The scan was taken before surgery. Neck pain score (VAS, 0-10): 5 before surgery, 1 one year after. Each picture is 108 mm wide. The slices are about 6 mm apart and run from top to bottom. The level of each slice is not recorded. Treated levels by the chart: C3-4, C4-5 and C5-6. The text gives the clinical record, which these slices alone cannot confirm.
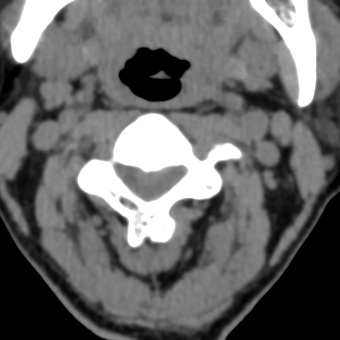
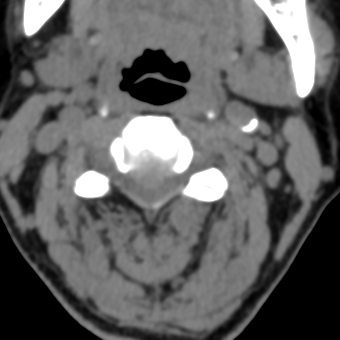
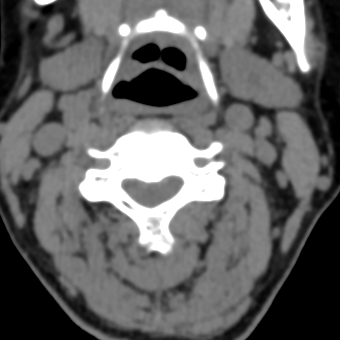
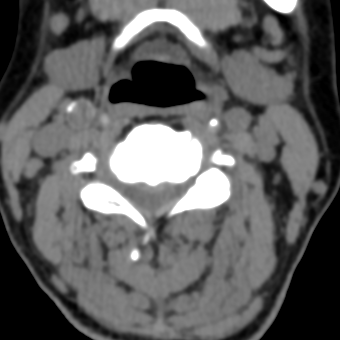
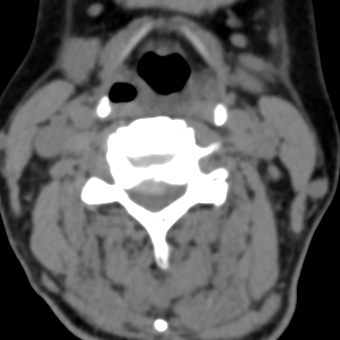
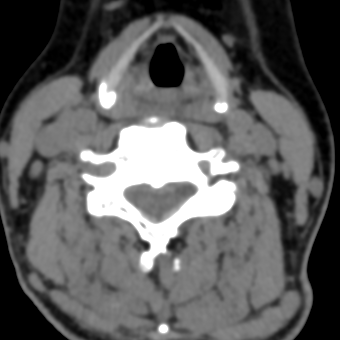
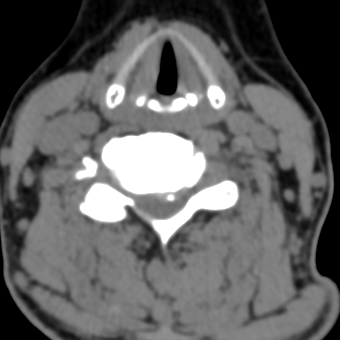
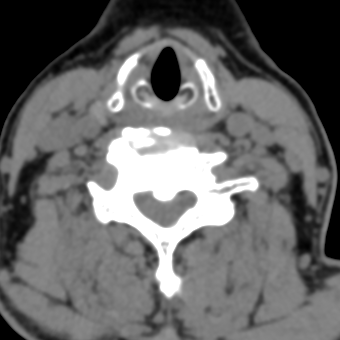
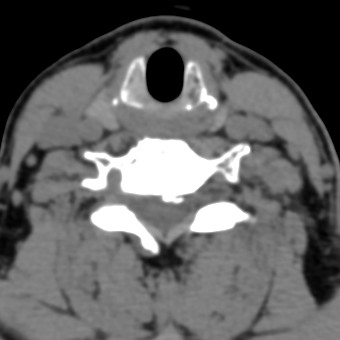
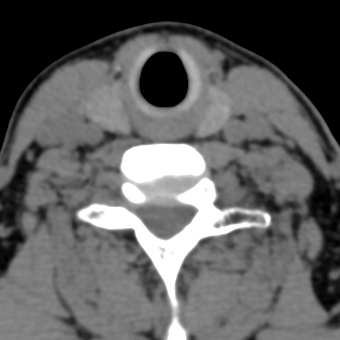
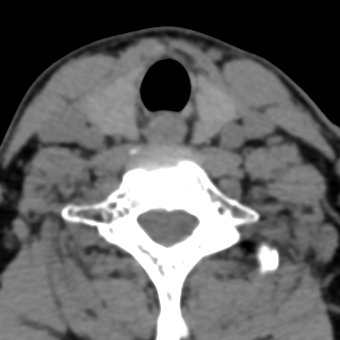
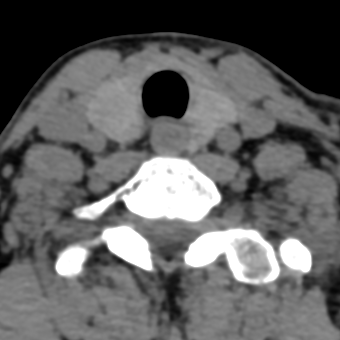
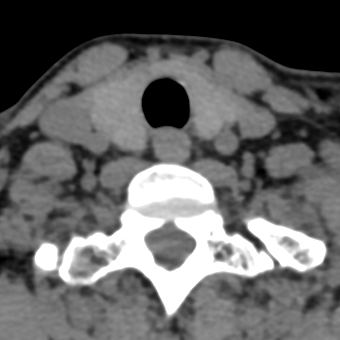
Axial CT of the cervical spine. Clinical diagnosis: cervical spondylosis.